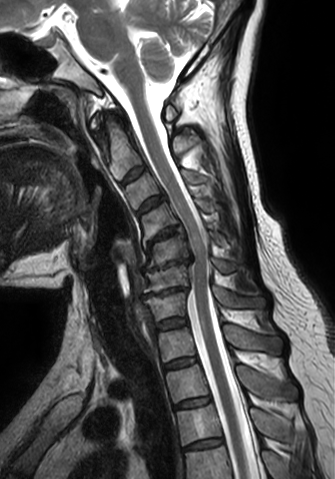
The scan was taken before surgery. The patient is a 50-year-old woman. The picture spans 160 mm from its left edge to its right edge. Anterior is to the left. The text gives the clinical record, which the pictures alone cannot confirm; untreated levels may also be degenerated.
{"study": "T2-weighted MRI in the sagittal plane", "clinical_diagnosis": "spondylosis of the cervical spine", "levels": ["C4-5", "C5-6"], "operation": "anterior corpectomy and fusion"}